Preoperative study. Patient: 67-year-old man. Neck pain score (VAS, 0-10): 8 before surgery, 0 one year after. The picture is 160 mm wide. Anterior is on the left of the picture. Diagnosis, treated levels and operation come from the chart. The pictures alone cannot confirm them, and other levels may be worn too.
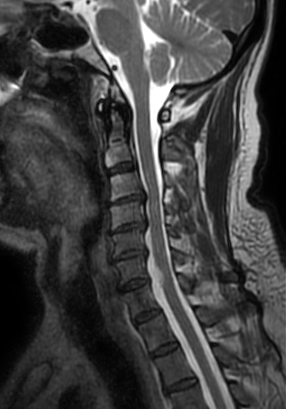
T2-weighted MRI in the sagittal plane of the cervical spine. Diagnosis: cervical spondylosis. Two disc levels were treated: C4-C5 and C5-C6. Treatment: ACDF, C4-C5 and C5-C6.